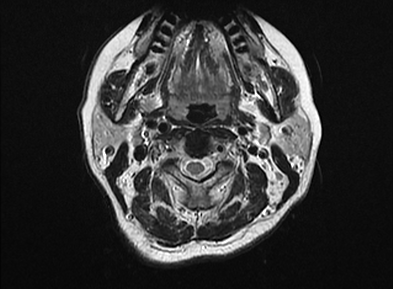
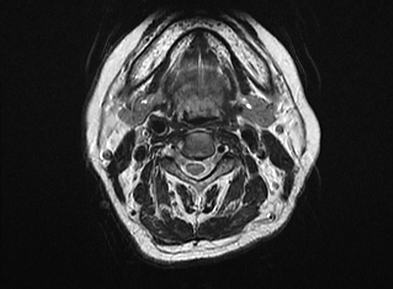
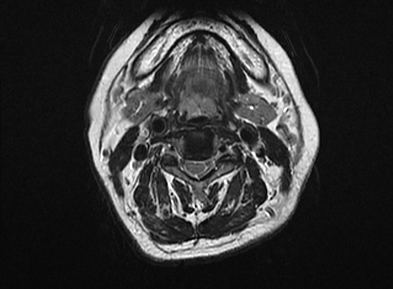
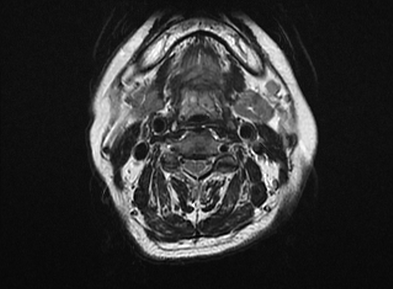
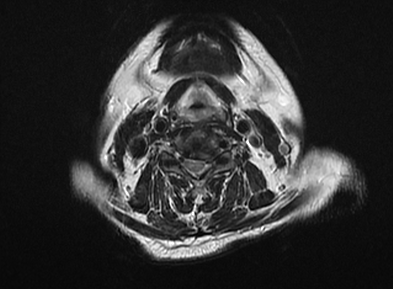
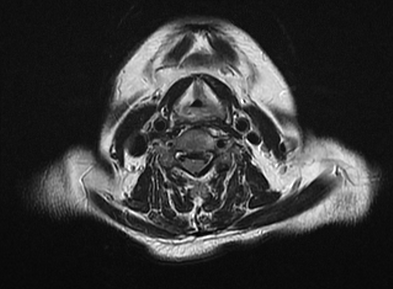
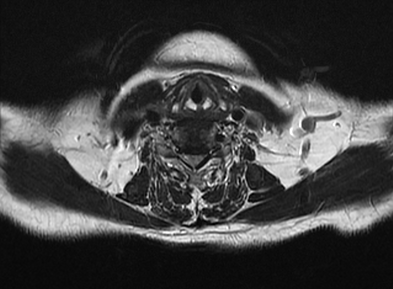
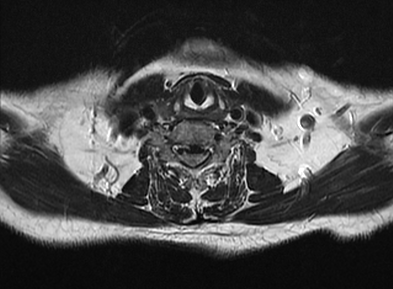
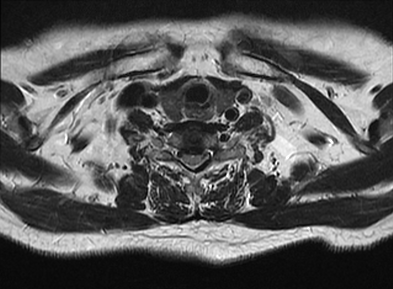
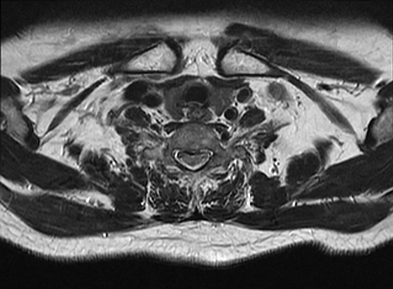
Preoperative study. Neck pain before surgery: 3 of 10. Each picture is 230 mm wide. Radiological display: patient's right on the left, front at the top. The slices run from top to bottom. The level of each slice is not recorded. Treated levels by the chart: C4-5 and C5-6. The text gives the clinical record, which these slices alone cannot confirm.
Study: This is a T2-weighted MRI in the axial plane of the neck.
Clinical diagnosis: cervical spondylosis with both myelopathy and radiculopathy. Surgery was anterior cervical discectomy and fusion.